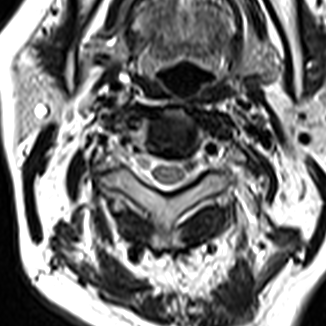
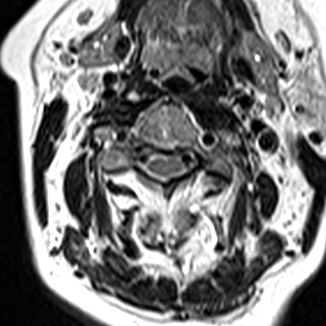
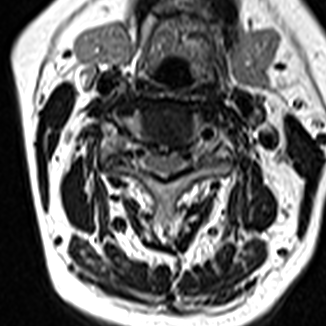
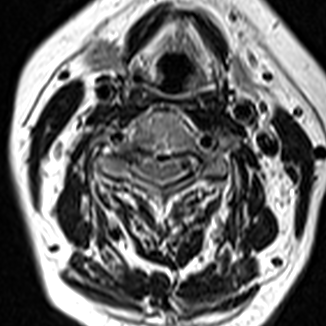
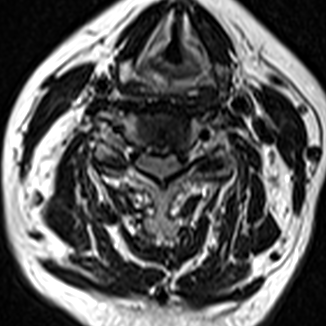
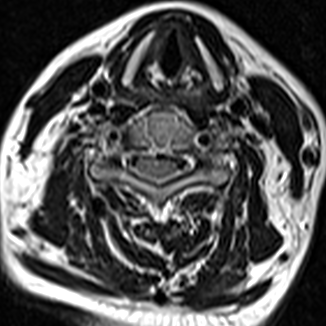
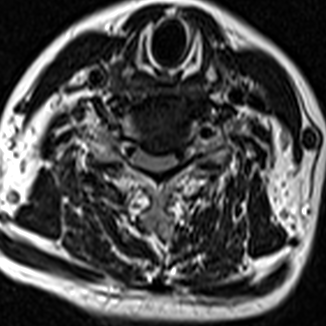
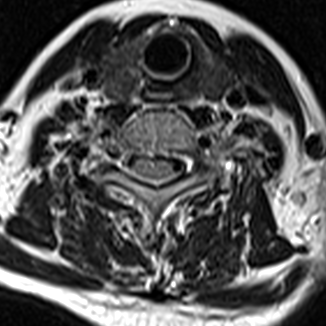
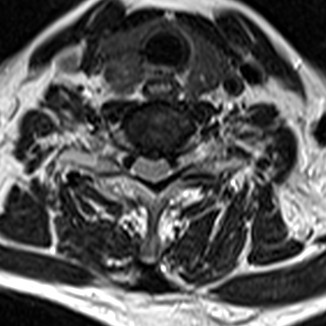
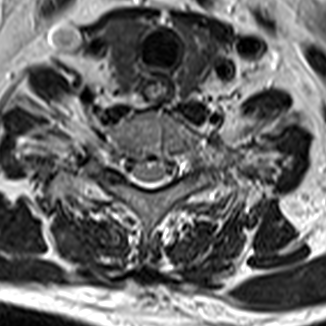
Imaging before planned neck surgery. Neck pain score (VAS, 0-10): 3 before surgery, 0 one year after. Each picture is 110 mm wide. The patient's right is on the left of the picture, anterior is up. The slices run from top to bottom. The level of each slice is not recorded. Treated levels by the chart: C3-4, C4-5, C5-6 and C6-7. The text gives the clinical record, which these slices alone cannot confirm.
Cervical spine, axial T2-weighted MRI. The clinical diagnosis was symptomatic cervical spondylosis.